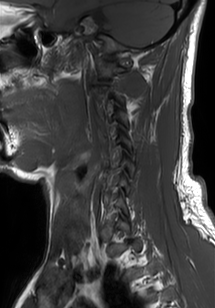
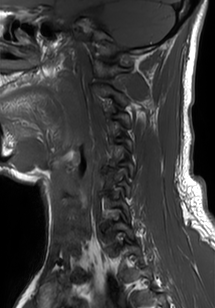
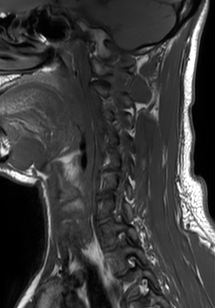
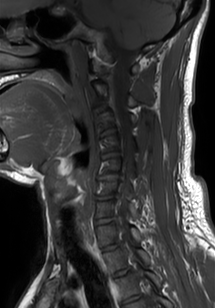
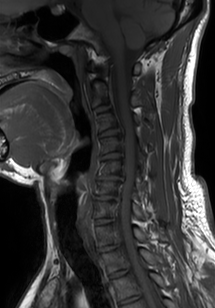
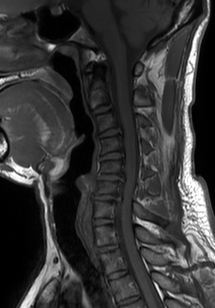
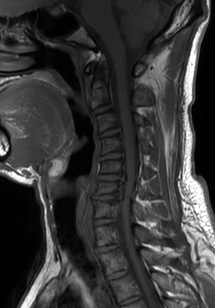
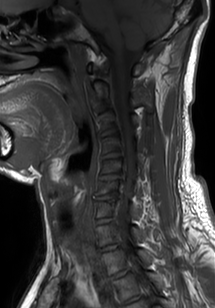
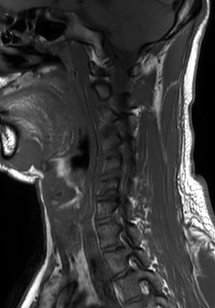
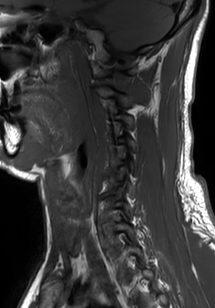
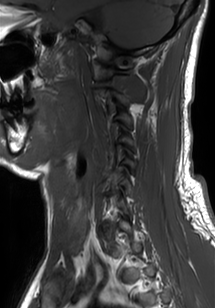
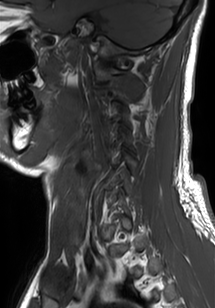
Images 1 to 12: sagittal T1 MRI.
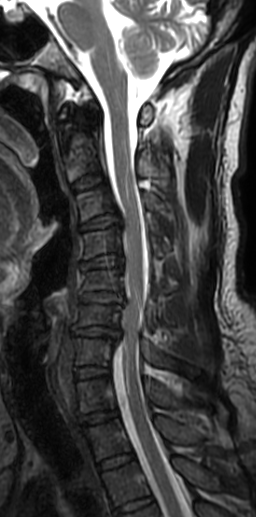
Image 13: sagittal T2 MRI.
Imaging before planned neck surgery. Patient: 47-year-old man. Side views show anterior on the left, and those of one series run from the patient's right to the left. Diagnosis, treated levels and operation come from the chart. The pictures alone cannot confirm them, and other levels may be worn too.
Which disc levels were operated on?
C5-6 and C6-7.
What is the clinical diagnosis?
Spondylosis of the cervical spine.
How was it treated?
Surgery was ACDF at C5-6 and C6-7.